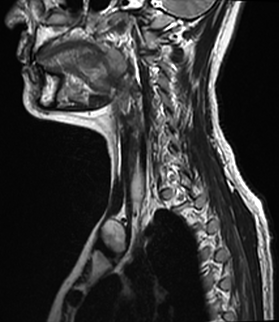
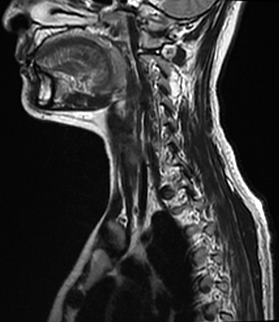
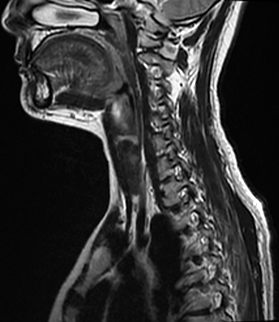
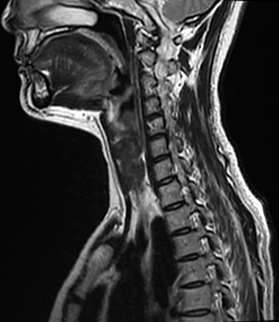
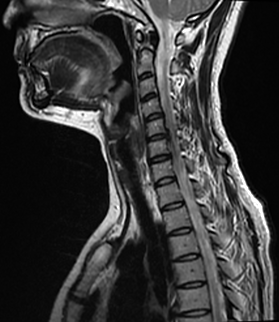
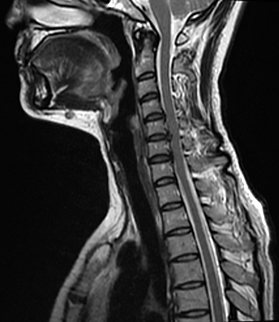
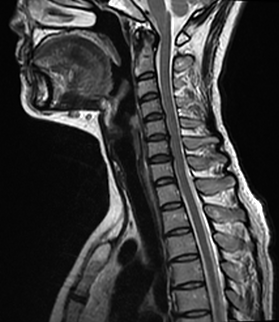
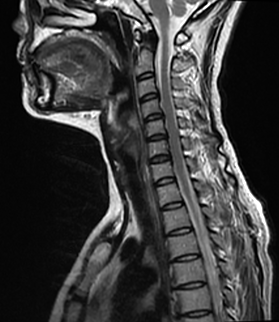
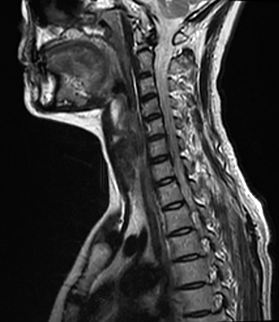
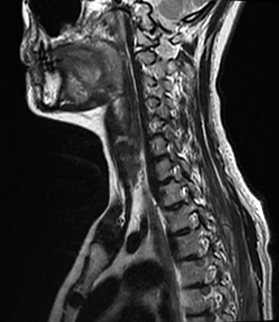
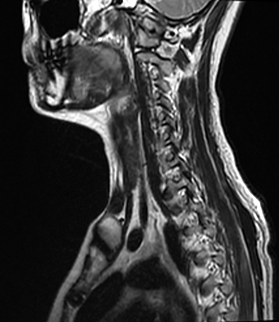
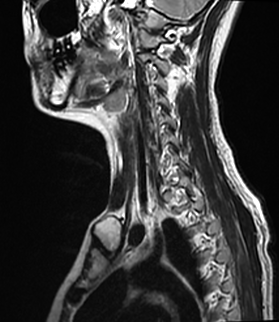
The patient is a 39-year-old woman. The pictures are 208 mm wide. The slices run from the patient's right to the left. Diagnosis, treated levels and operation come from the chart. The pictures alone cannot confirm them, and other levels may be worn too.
Study: Sagittal T2 MRI of the cervical spine.
Clinical diagnosis: cervical spondylosis. The level chosen for surgery is C5-6. Treatment: anterior discectomy and fusion, C5-6.